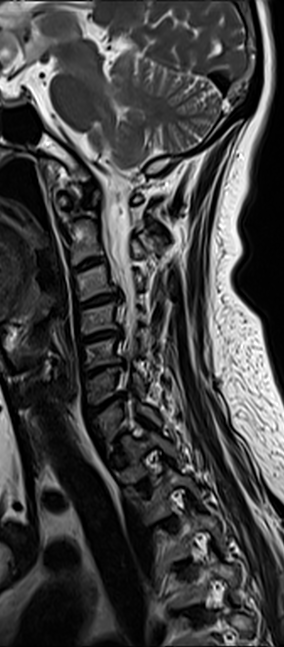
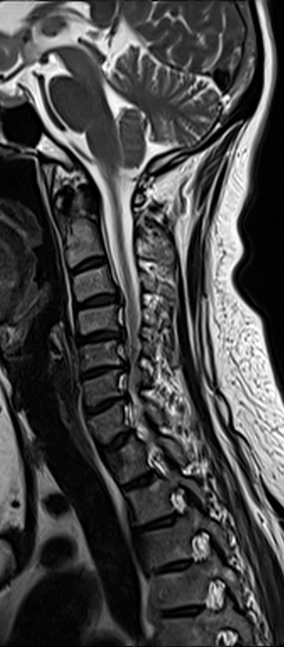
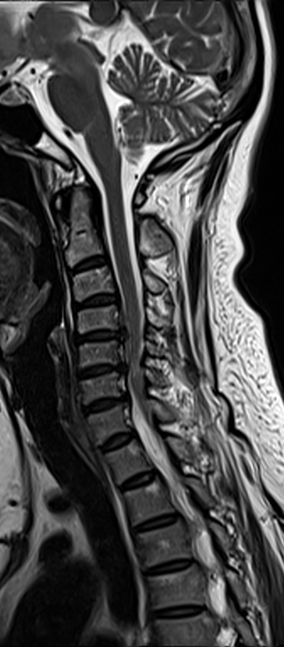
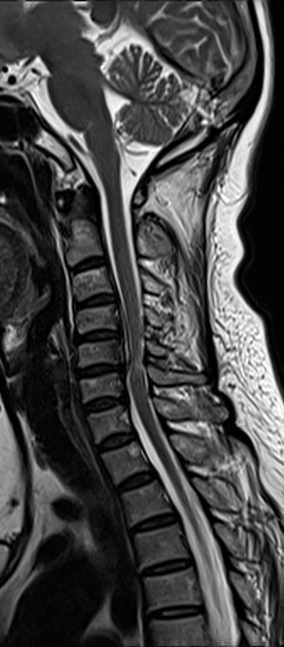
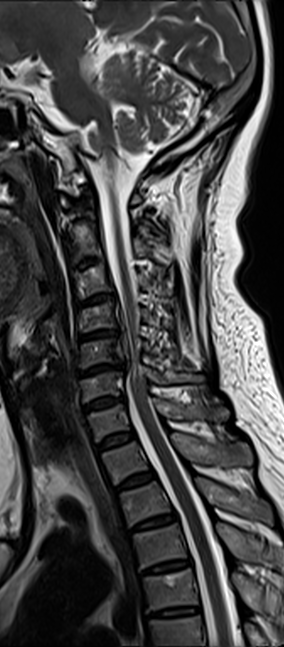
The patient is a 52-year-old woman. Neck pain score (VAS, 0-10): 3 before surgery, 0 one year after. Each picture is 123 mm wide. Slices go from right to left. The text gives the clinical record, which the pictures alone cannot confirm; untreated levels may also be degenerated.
- Cervical spine, sagittal T2 MRI.
- The patient has symptomatic cervical spondylosis.
- The treated levels are C4/C5 and C5/C6.
- Surgery was ACDF at C4/C5 and C5/C6.